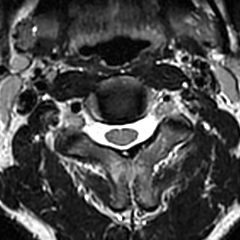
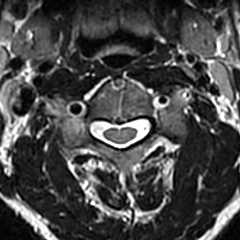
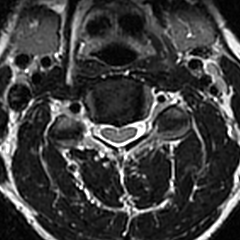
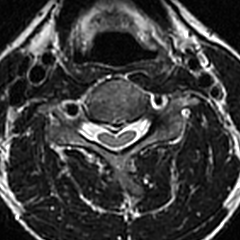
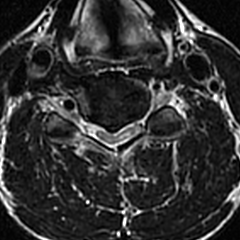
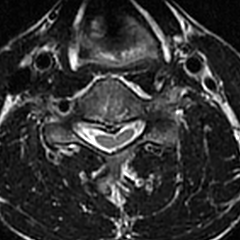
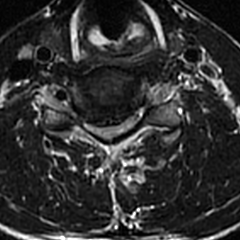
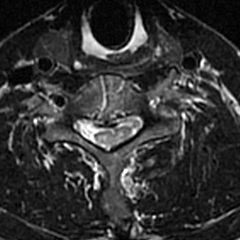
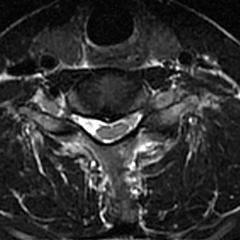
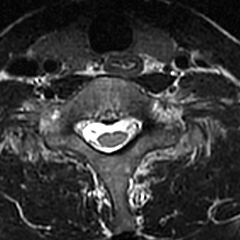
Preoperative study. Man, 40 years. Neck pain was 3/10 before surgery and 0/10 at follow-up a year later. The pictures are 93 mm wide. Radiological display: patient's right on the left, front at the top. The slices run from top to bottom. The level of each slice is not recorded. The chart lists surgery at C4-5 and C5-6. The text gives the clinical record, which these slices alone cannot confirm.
Transverse T2 MRI of the cervical spine. The patient has cervical spondylosis with both myelopathy and radiculopathy.